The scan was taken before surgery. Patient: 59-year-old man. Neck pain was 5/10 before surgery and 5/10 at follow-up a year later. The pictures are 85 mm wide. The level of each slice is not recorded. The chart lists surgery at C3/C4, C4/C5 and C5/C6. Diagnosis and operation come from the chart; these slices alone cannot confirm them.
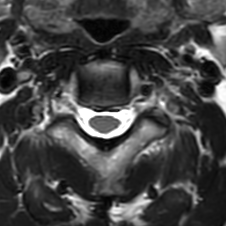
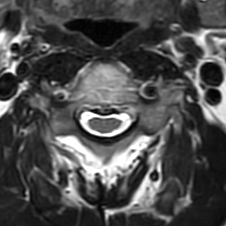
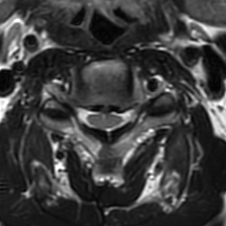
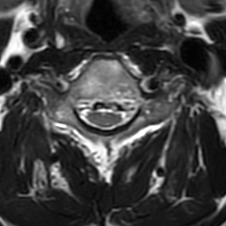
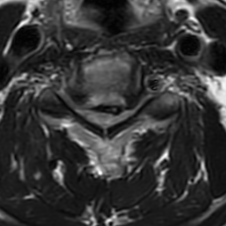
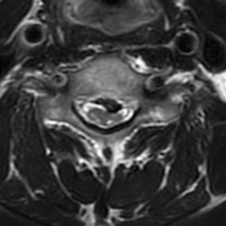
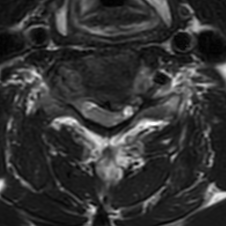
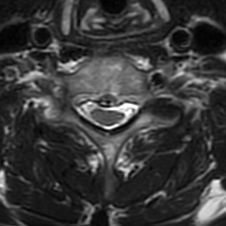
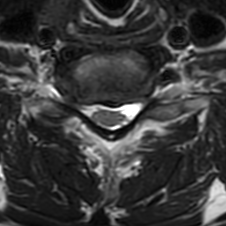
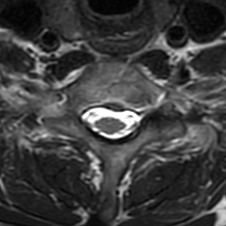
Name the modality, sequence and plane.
Axial T2-weighted MRI of the cervical spine.
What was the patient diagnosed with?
Symptomatic cervical spondylosis.
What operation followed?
Surgery was ACDF.